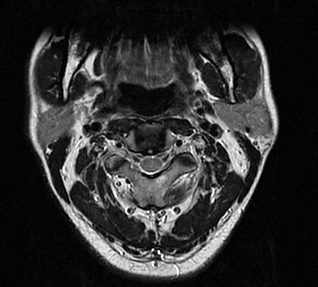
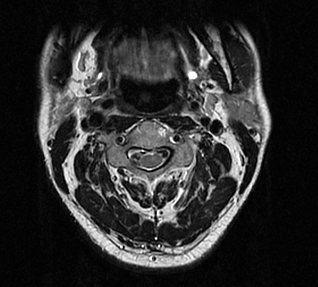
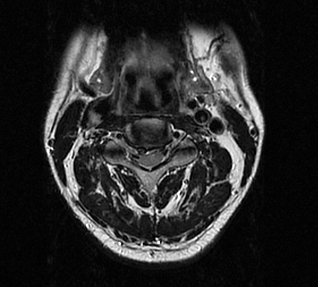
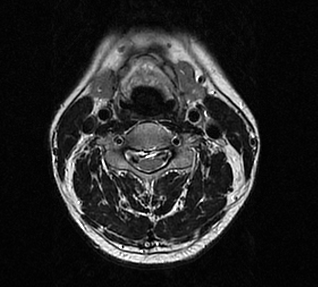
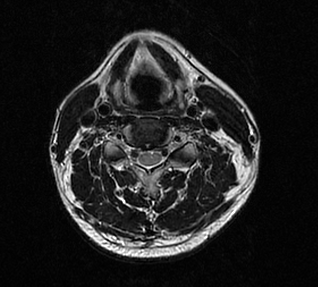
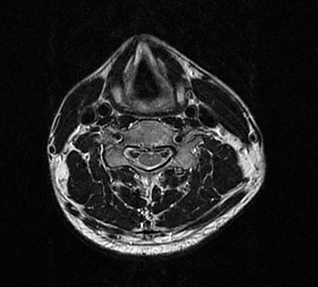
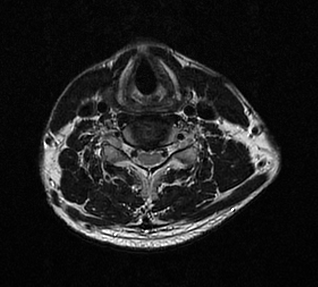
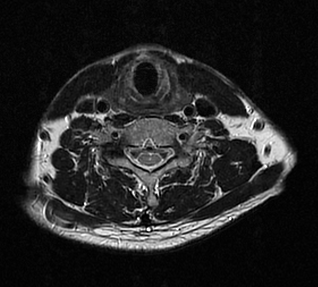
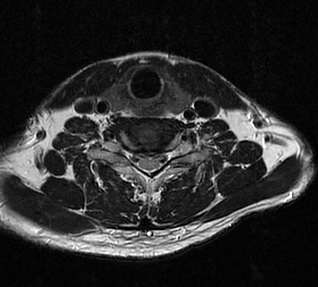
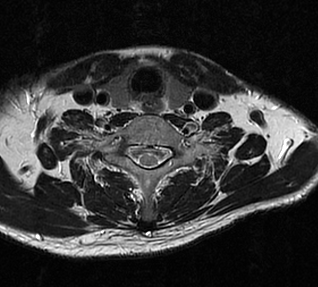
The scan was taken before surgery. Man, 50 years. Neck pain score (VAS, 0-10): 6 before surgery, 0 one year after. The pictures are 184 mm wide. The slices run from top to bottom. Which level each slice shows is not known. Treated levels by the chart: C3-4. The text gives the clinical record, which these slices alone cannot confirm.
- Cervical spine, axial T2-weighted MRI.
- Diagnosis: symptomatic cervical spondylosis.
- Treatment: ACDF.